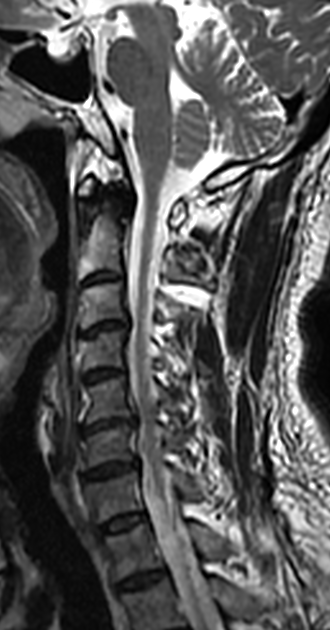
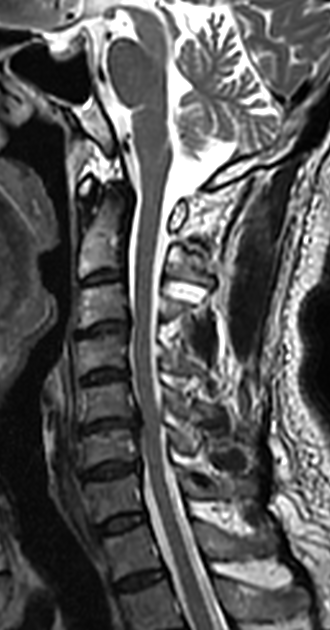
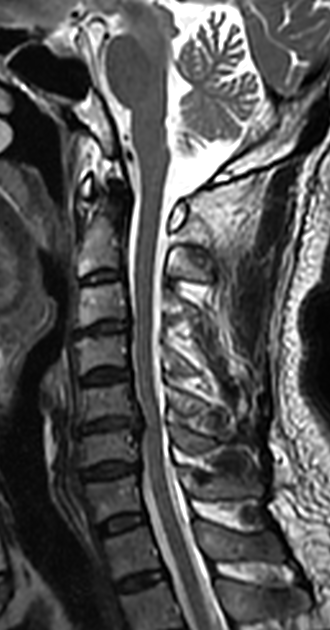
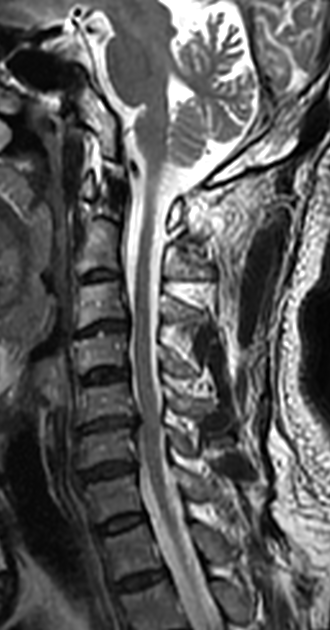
Images 1 to 4: T2-weighted MRI in the sagittal plane.
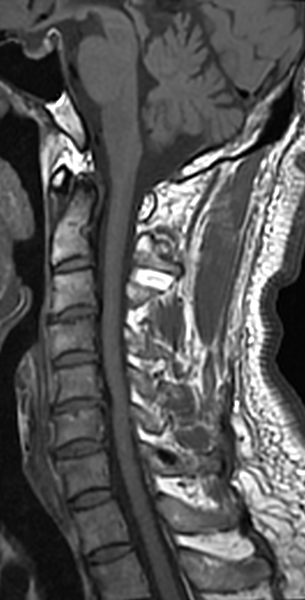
Image 5: sagittal T1 MRI.
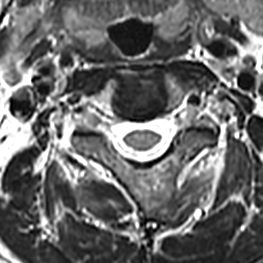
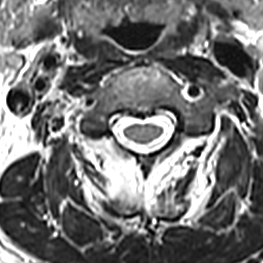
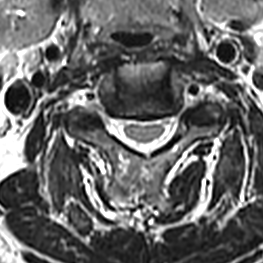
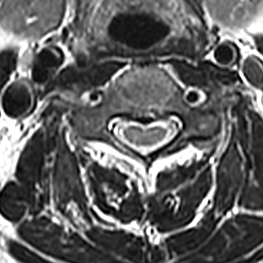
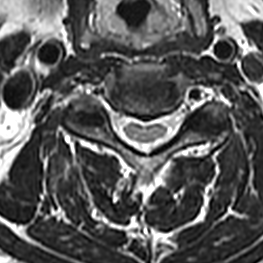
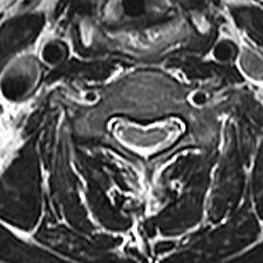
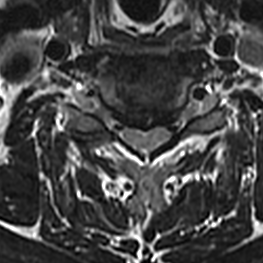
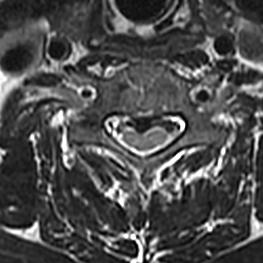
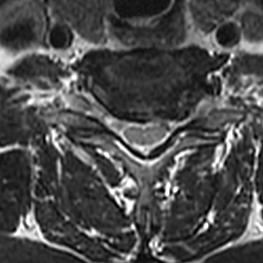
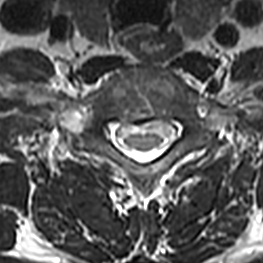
Images 6 to 15: axial T2-weighted MRI.
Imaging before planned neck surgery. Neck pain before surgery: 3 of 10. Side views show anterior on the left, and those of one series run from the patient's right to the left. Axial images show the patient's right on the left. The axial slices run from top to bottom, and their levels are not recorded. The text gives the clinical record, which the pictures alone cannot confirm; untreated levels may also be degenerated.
The clinical diagnosis was spondylosis of the cervical spine. The treated level is C5-C6. The patient went on to anterior discectomy and fusion at C5-C6.